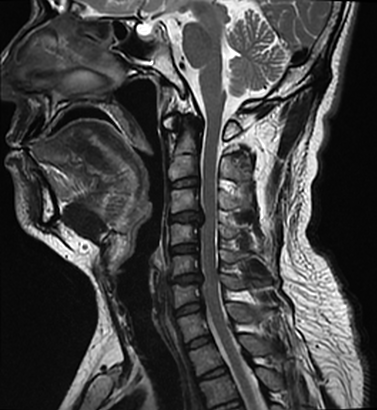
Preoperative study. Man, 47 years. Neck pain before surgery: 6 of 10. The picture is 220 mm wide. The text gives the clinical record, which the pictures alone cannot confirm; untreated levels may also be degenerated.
Sagittal T2 MRI of the cervical spine. The clinical diagnosis was spondylosis of the cervical spine. The levels chosen for surgery are C3-4 and C5-6. Treatment: anterior discectomy and fusion, C3-4 and C5-6.